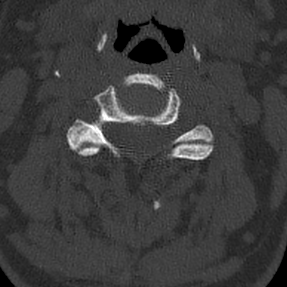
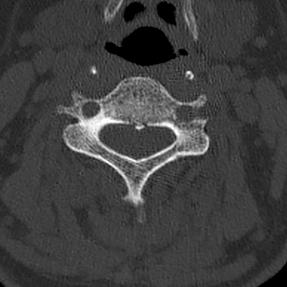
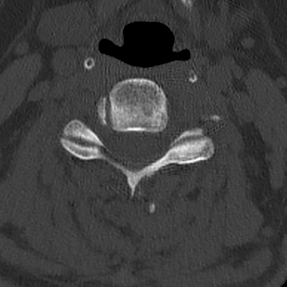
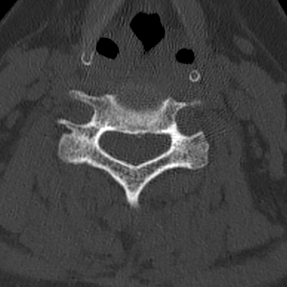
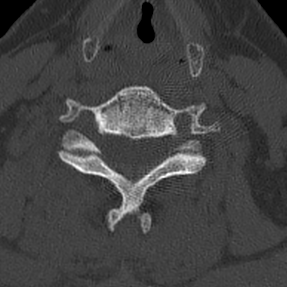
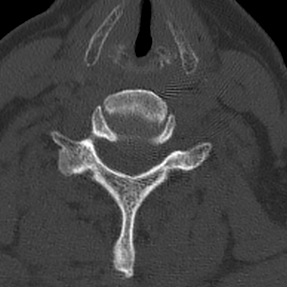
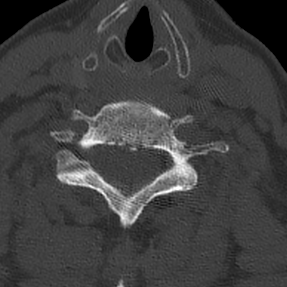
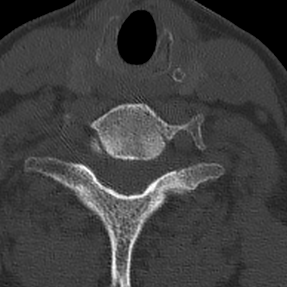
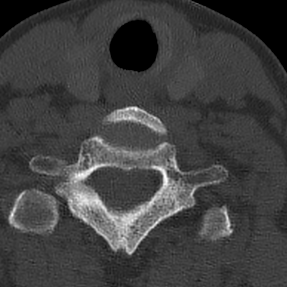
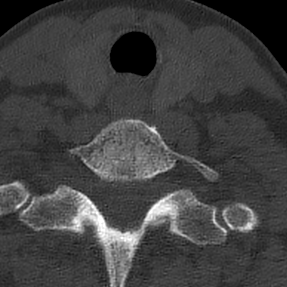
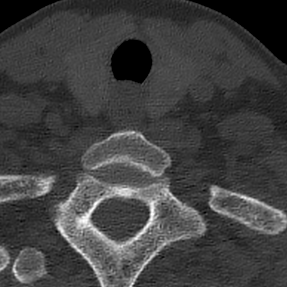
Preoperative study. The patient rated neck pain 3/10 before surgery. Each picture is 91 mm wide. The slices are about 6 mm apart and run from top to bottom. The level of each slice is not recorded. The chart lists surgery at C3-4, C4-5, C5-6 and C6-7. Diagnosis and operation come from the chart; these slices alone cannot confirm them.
- This is an axial CT of the neck.
- The clinical diagnosis was symptomatic cervical spondylosis.
- The patient went on to anterior cervical discectomy and fusion.